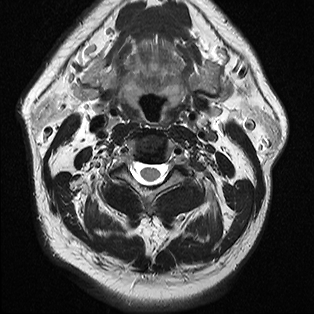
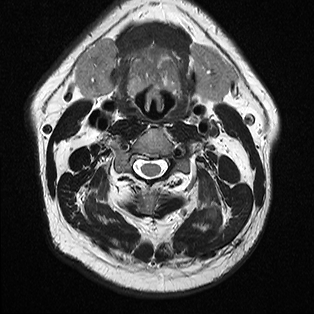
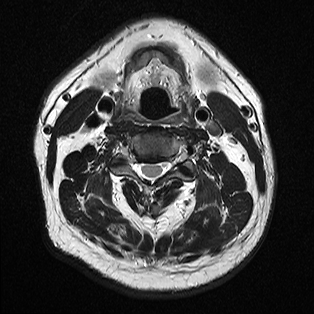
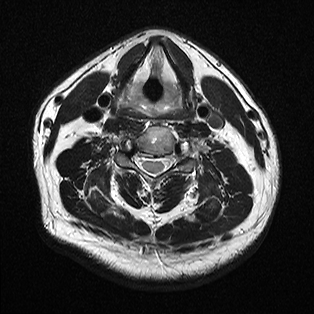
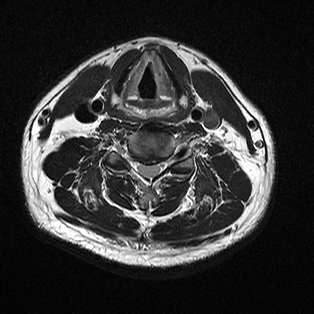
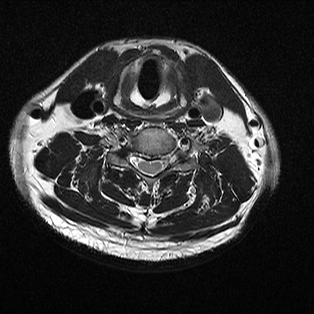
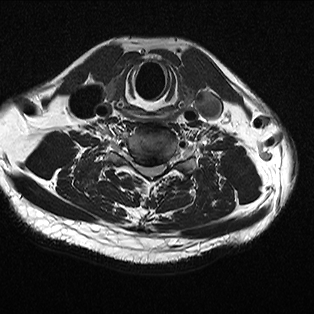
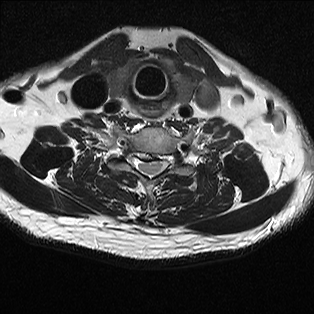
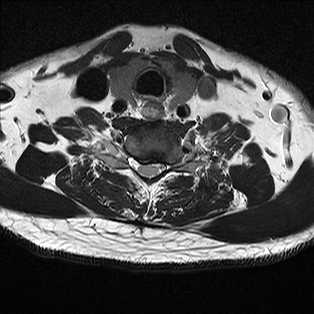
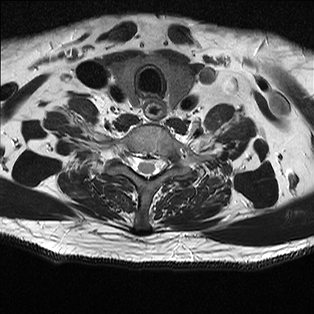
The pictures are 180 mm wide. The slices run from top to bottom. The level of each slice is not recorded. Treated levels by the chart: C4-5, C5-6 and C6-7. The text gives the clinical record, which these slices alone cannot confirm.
- Axial T2-weighted MRI of the cervical spine.
- The patient has symptomatic cervical spondylosis.
- The patient went on to anterior cervical discectomy and fusion.